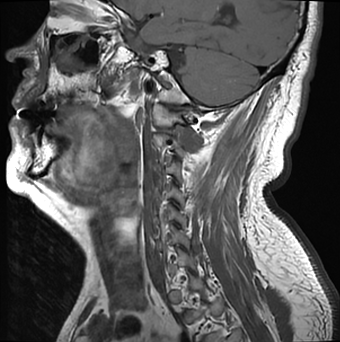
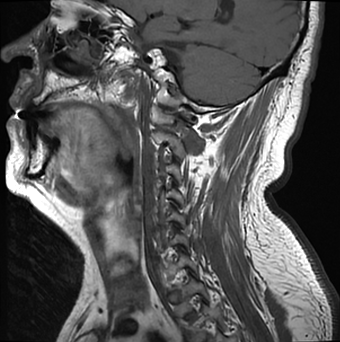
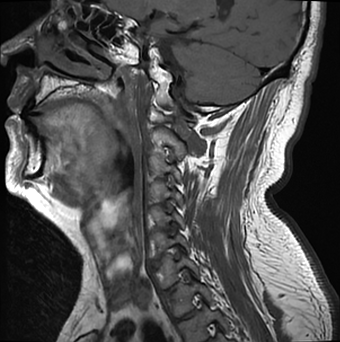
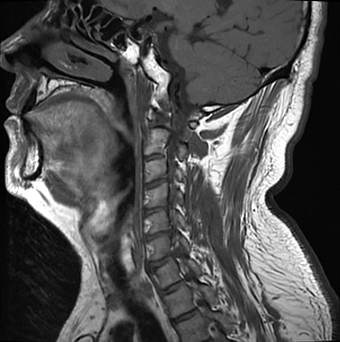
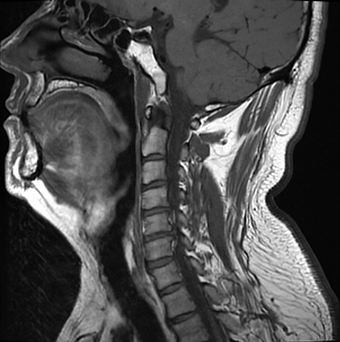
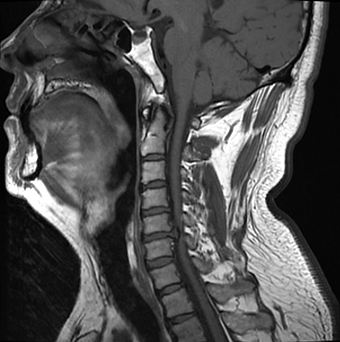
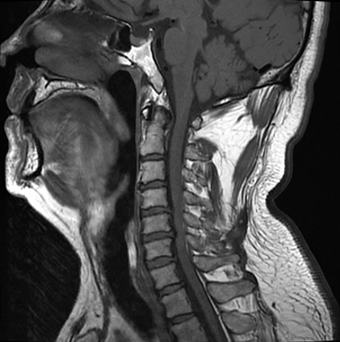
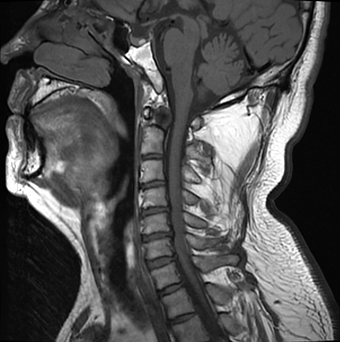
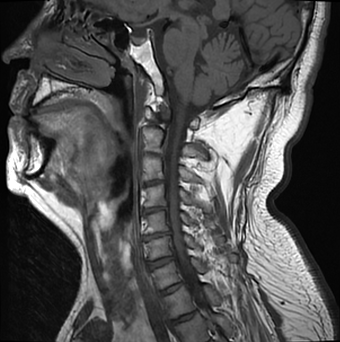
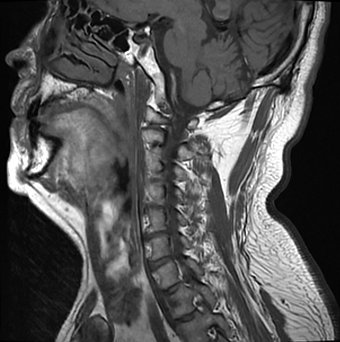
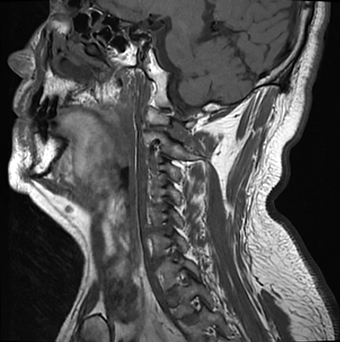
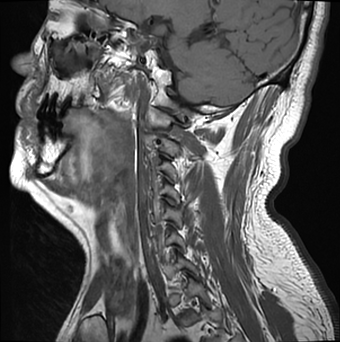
Images 1 to 12: sagittal T1-weighted MRI.
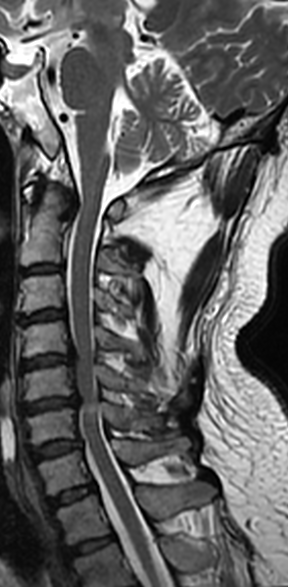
Image 13: sagittal T2-weighted MRI.
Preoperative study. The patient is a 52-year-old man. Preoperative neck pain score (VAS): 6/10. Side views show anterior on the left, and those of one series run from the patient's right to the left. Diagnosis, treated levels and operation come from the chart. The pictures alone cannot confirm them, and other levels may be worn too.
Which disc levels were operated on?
C4-5 and C5-6.
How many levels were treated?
Two levels.
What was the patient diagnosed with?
Symptomatic cervical spondylosis.
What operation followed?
Surgery was ACDF at C4-5 and C5-6.